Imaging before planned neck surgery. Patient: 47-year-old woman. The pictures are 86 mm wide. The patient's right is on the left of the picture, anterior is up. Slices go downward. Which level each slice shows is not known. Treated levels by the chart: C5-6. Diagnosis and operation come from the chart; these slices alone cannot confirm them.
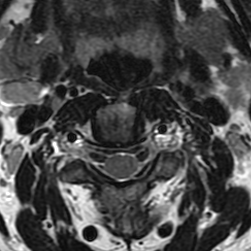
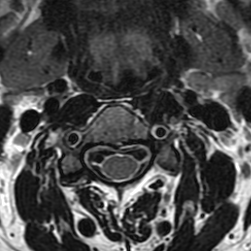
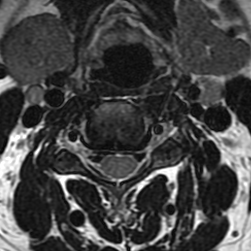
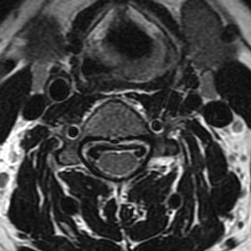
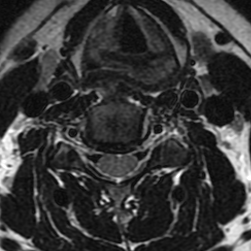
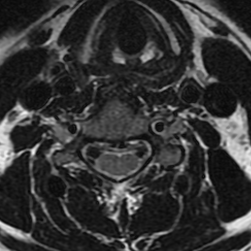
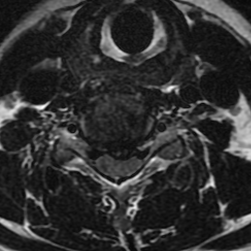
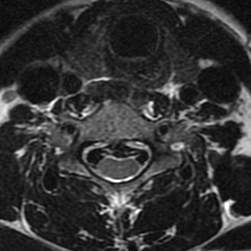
Study: This is a transverse T2 MRI of the neck.
The clinical diagnosis was symptomatic cervical spondylosis. Treatment: anterior cervical discectomy and fusion.